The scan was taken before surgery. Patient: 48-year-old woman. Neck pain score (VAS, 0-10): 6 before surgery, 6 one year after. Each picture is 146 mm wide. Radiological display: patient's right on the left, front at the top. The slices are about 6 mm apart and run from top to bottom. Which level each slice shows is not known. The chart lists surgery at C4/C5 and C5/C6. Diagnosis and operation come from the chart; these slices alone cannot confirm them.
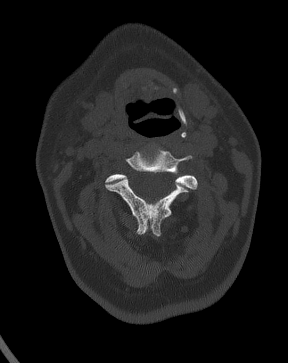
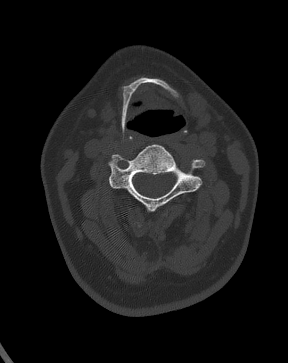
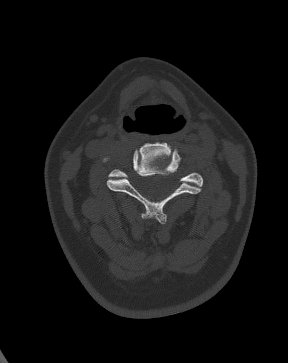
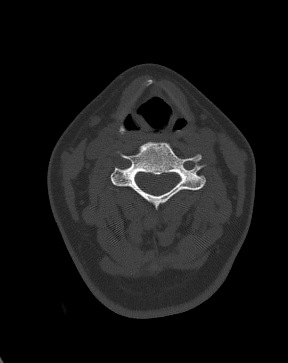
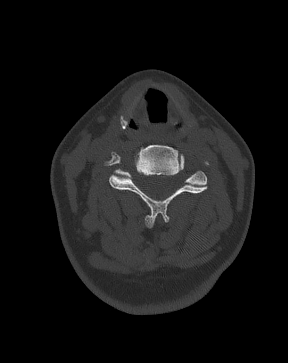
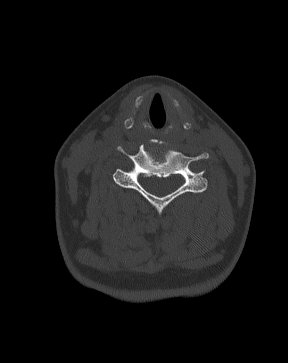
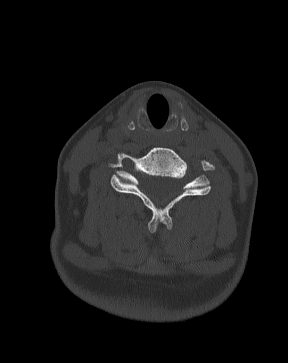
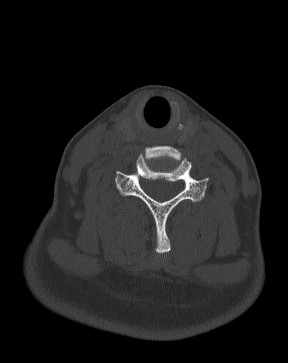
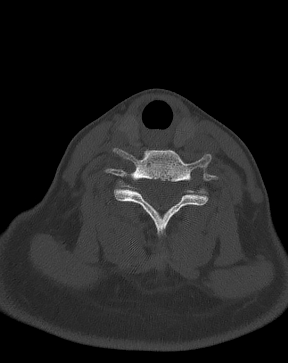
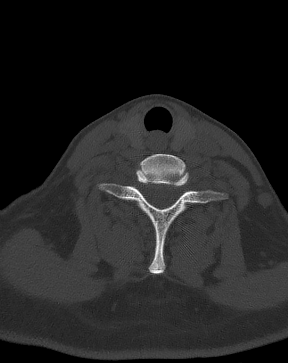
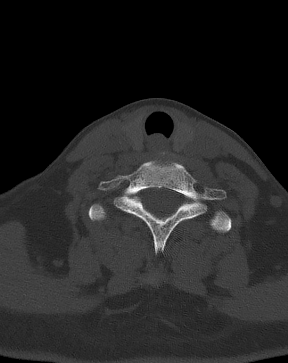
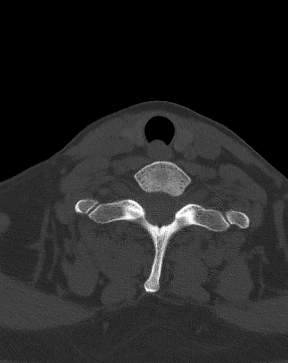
Axial CT in a bone window of the cervical spine. The clinical diagnosis was spondylosis of the cervical spine.